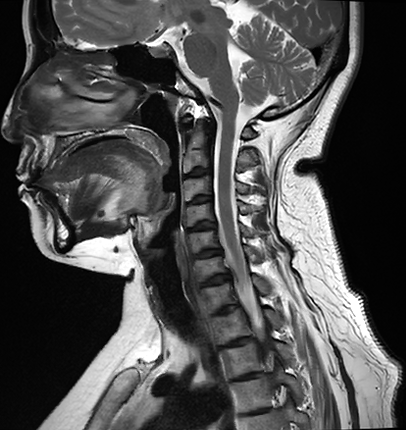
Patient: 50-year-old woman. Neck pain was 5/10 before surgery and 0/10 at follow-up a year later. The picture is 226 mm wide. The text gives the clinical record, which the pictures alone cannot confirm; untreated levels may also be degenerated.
Study: Sagittal T2-weighted MRI of the cervical spine.
The clinical diagnosis was spondylosis of the cervical spine. The levels chosen for surgery are C5-C6 and C6-C7.